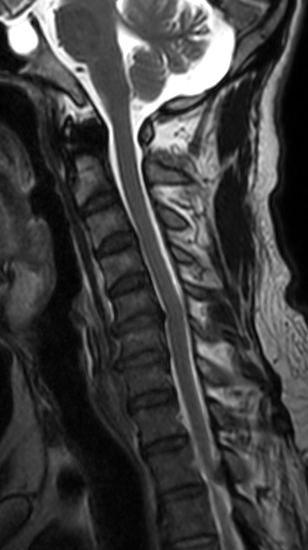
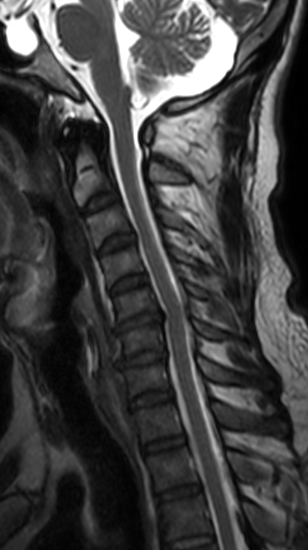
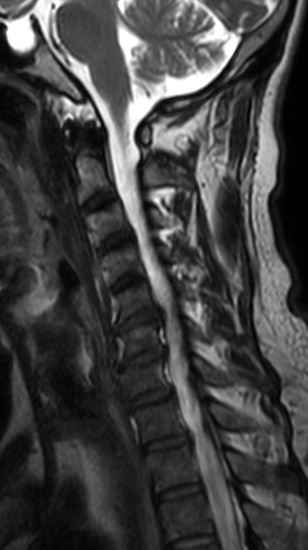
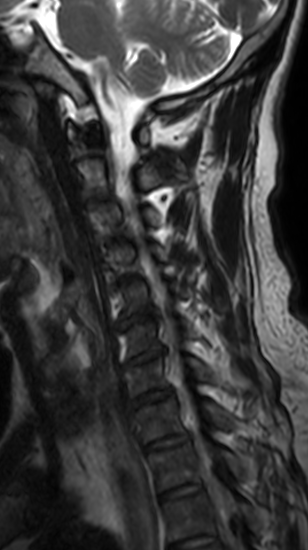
Images 1 to 4: T2-weighted MRI in the sagittal plane.
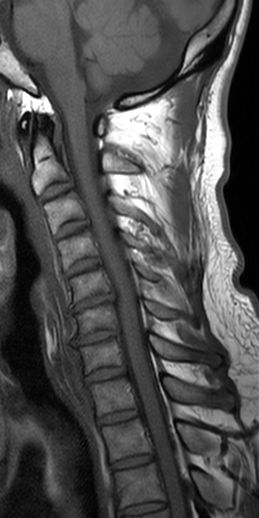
Image 5: sagittal T1-weighted MRI.
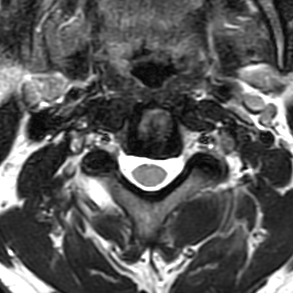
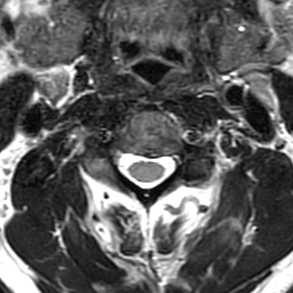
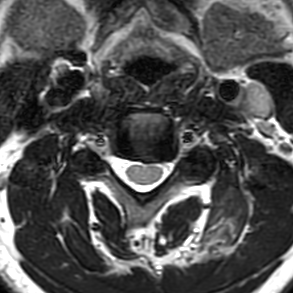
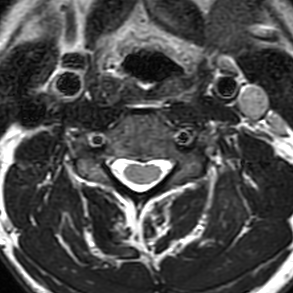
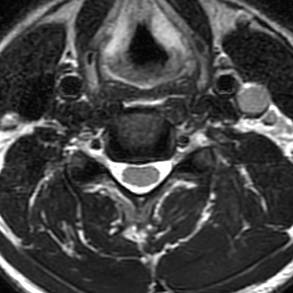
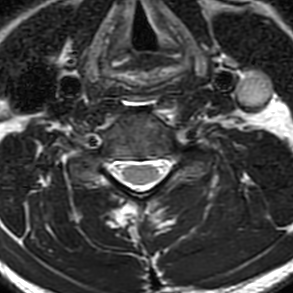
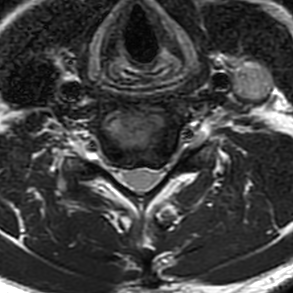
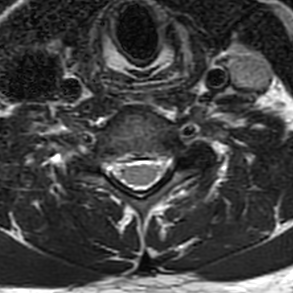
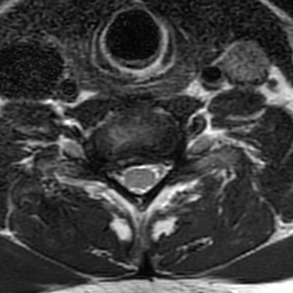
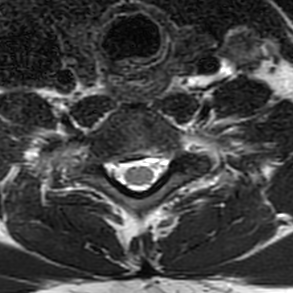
Images 6 to 15: axial T2-weighted MRI.
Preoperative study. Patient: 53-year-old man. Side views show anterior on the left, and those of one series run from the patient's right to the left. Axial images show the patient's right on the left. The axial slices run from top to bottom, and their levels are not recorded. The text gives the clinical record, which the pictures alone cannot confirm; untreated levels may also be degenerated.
Clinical diagnosis: spondylosis of the cervical spine. Surgery treated C5-6 and C6-7.